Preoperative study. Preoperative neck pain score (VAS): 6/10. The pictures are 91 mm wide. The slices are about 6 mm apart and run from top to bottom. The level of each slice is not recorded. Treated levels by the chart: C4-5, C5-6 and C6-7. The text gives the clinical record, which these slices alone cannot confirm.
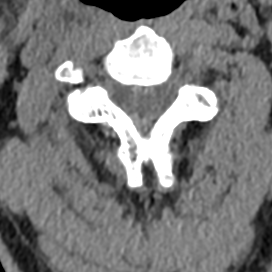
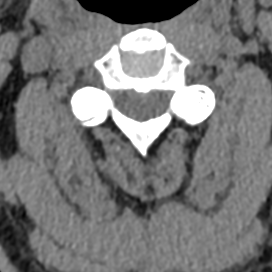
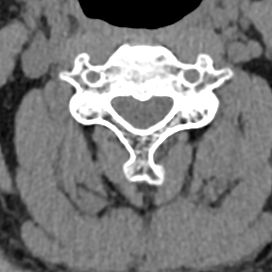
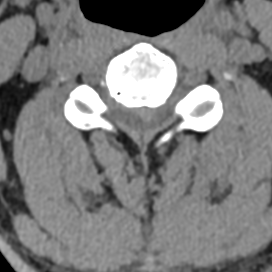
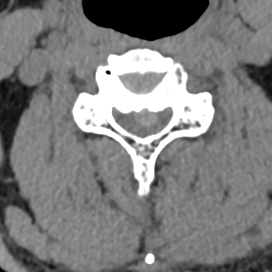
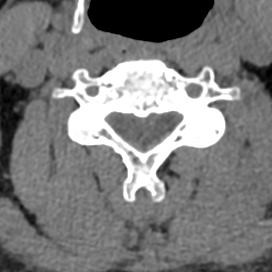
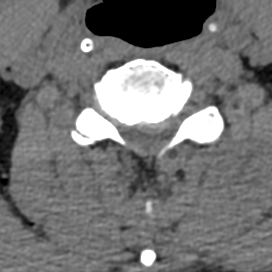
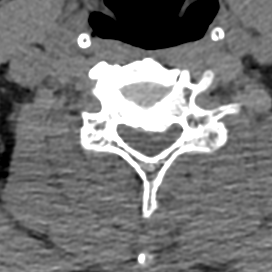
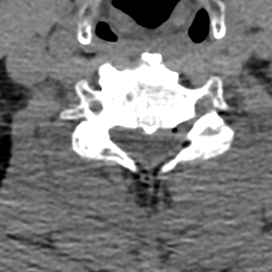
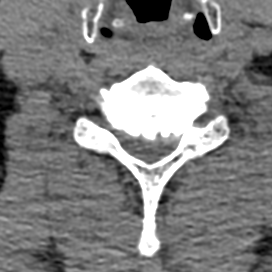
Transverse CT of the cervical spine. Clinical diagnosis: mixed cervical spondylotic myelopathy and radiculopathy. Surgery was ACCF.